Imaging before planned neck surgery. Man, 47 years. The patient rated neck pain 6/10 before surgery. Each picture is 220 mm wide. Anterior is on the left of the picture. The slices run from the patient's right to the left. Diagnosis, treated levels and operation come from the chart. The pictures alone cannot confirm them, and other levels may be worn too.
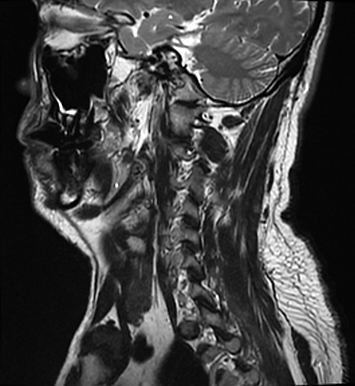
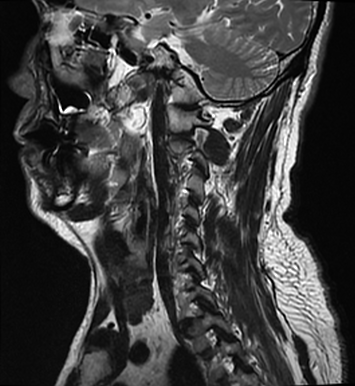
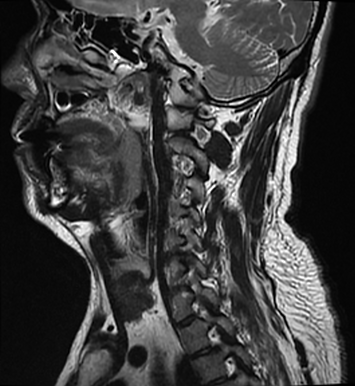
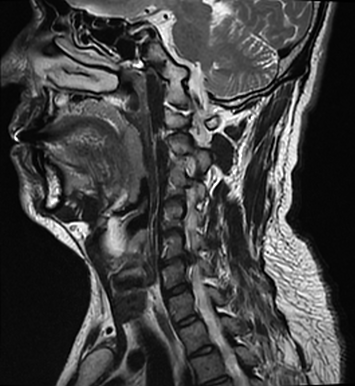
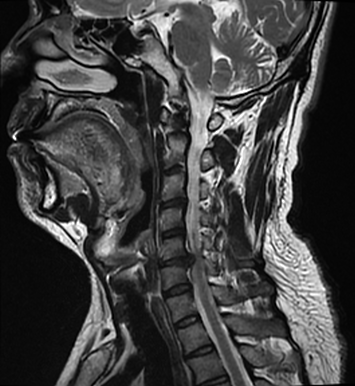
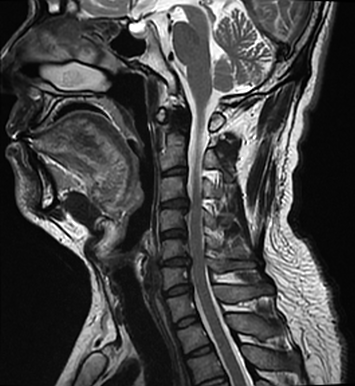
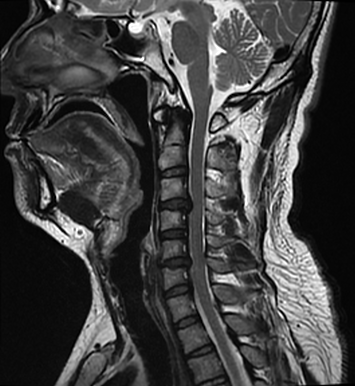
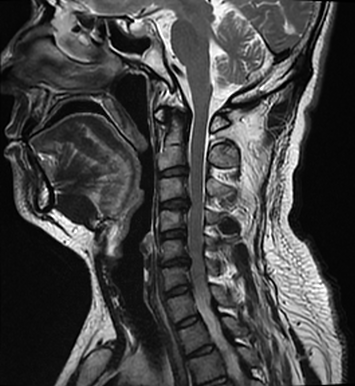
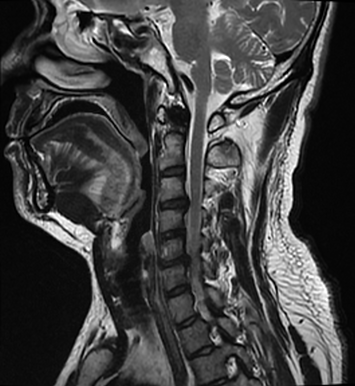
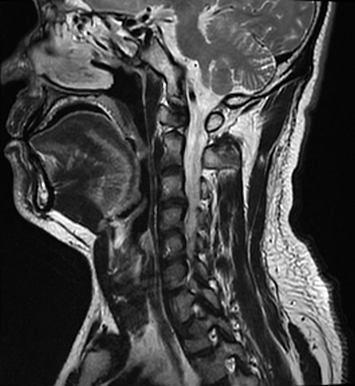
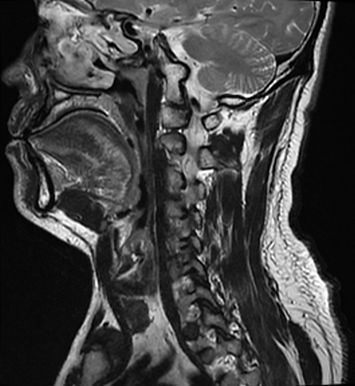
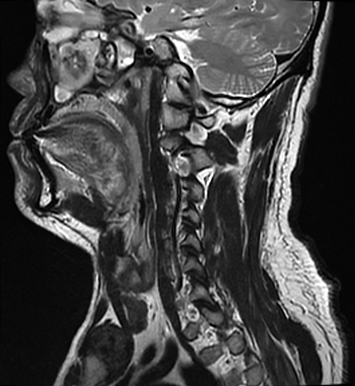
Cervical spine, T2-weighted MRI in the sagittal plane. Clinical diagnosis: spondylosis of the cervical spine. The treated levels are C3-C4 and C5-C6. The patient went on to anterior cervical discectomy and fusion (ACDF) at C3-C4 and C5-C6.